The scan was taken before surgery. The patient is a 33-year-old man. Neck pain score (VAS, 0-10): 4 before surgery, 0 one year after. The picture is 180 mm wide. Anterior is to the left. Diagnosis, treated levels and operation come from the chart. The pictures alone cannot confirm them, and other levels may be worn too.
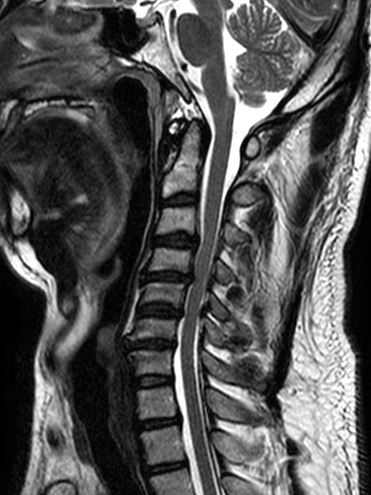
Cervical spine, T2-weighted MRI in the sagittal plane. Diagnosis: cervical spondylosis. Surgery treated C3-4, C4-5 and C5-6. The patient went on to hybrid anterior surgery combining discectomy and corpectomy with fusion at C3-4, C4-5 and C5-6.